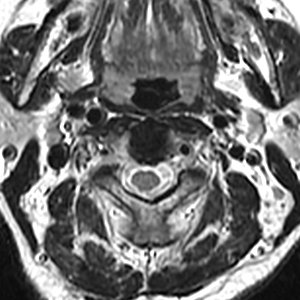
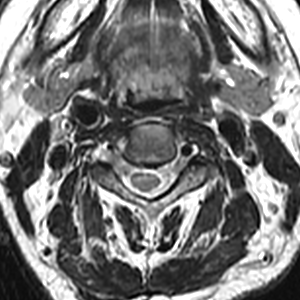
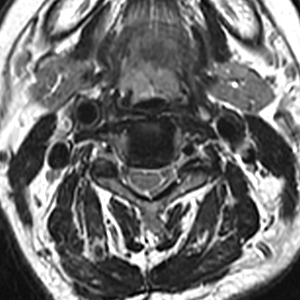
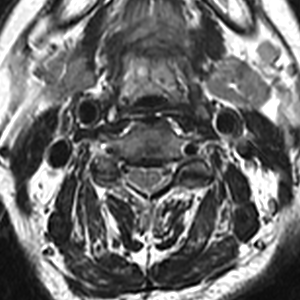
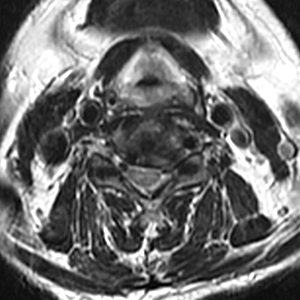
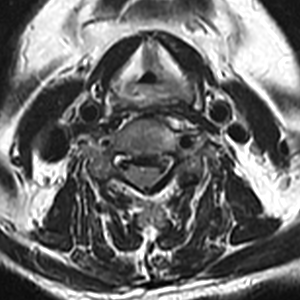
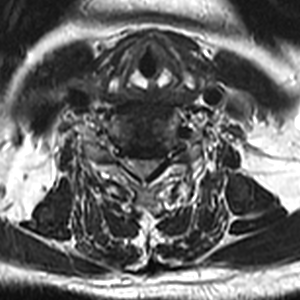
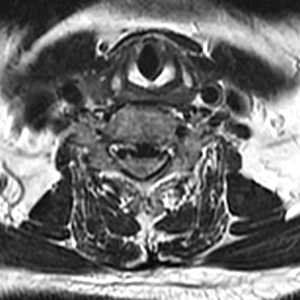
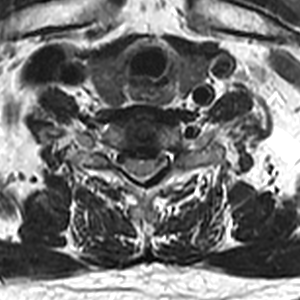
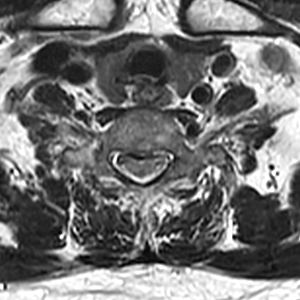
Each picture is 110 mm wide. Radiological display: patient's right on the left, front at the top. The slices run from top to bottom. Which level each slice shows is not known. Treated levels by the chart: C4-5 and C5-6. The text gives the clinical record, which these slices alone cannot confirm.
Study: Axial T2-weighted MRI of the cervical spine.
The clinical diagnosis was cervical spondylosis with both myelopathy and radiculopathy. Treatment: ACDF.